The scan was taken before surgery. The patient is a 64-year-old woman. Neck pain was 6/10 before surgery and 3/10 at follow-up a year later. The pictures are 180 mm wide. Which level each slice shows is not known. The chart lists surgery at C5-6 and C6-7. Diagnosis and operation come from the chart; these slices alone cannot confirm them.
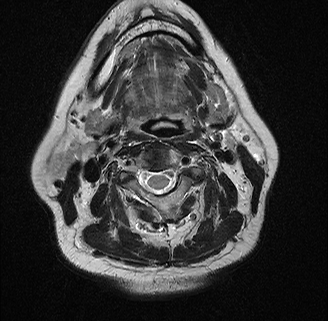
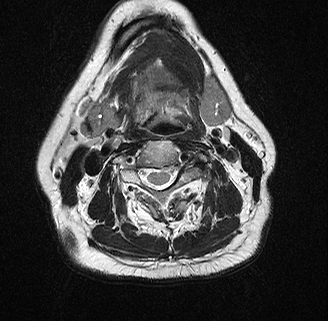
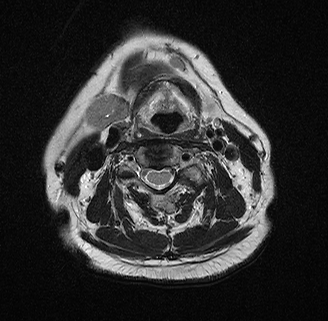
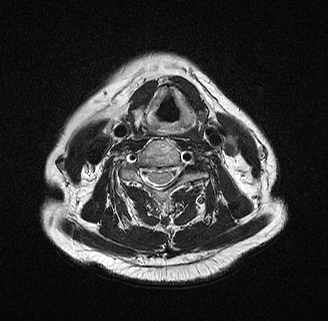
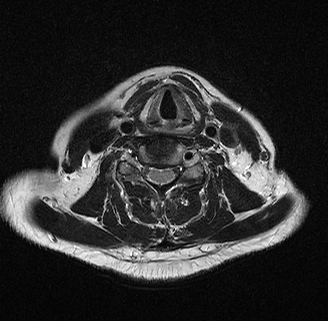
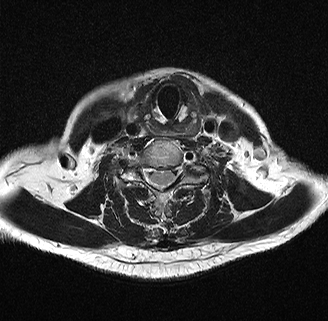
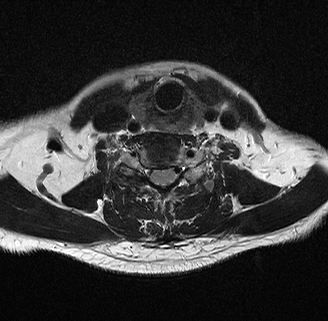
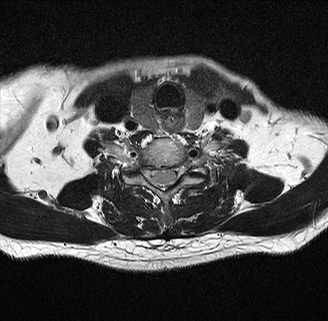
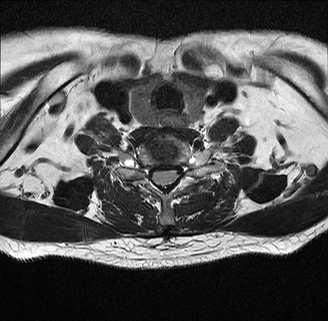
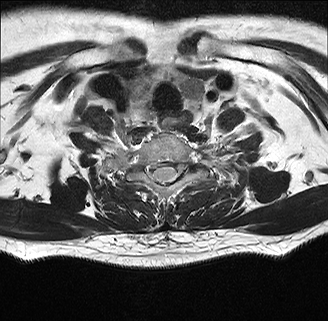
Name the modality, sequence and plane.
This is a transverse T2 MRI of the neck.
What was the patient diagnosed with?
Cervical spondylosis.
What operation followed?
Treatment: anterior cervical discectomy and fusion (ACDF).